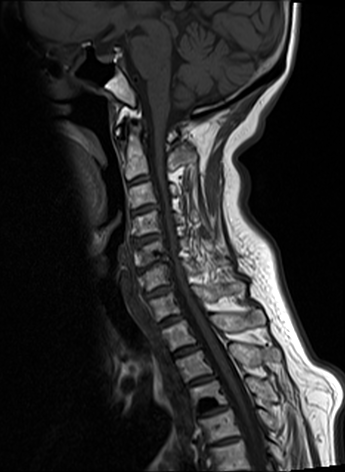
Image 1: T1-weighted MRI in the sagittal plane.
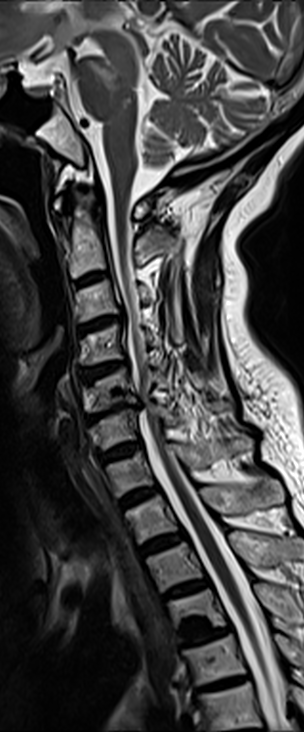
Image 2: T2-weighted MRI in the sagittal plane.
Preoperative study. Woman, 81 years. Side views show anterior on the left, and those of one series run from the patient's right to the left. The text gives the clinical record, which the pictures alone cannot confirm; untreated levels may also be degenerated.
The clinical diagnosis was spondylosis of the cervical spine. The level chosen for surgery is C5/C6. Treatment: ACDF, C5/C6.